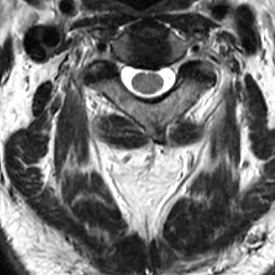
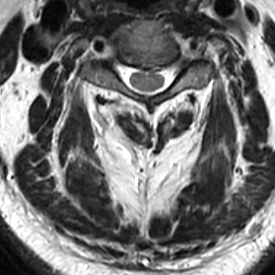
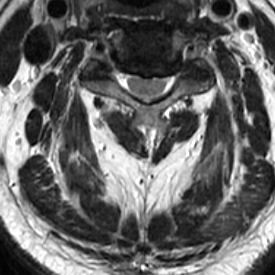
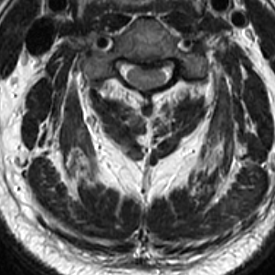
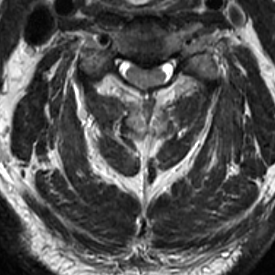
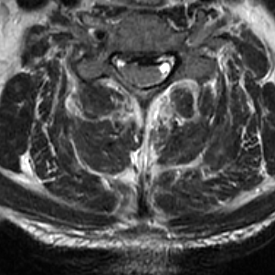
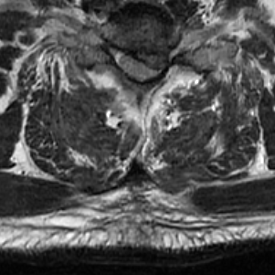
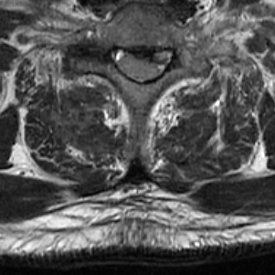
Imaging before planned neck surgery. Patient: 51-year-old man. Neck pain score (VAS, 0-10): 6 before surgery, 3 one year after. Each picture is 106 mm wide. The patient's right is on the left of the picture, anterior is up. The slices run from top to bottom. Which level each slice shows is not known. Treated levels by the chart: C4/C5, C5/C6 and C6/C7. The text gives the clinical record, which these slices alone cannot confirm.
This is a T2-weighted MRI in the axial plane of the neck. Clinical diagnosis: symptomatic cervical spondylosis. Surgery was anterior cervical corpectomy and fusion.